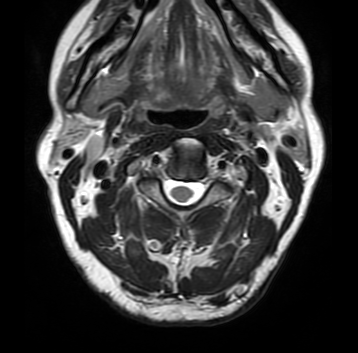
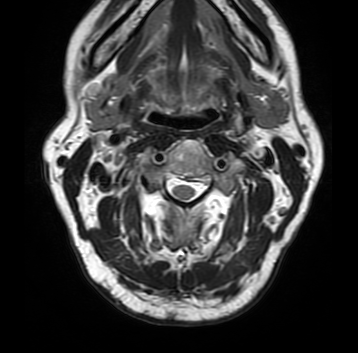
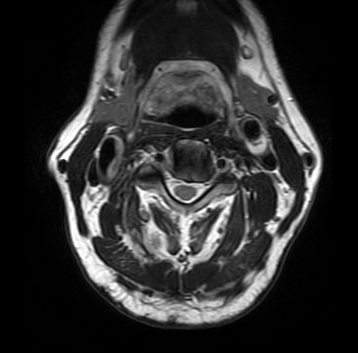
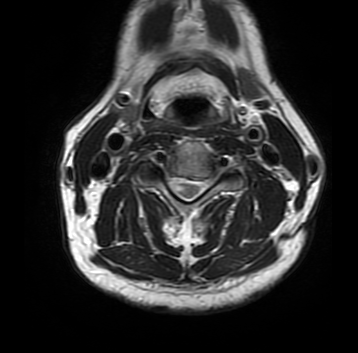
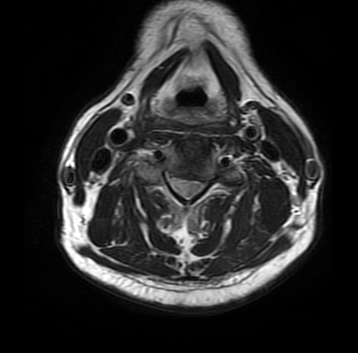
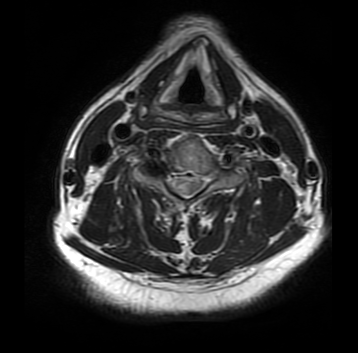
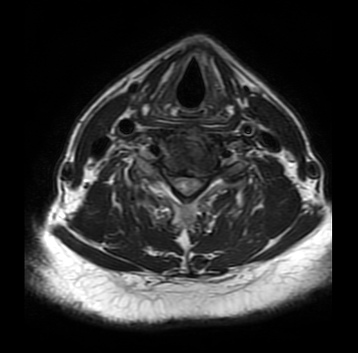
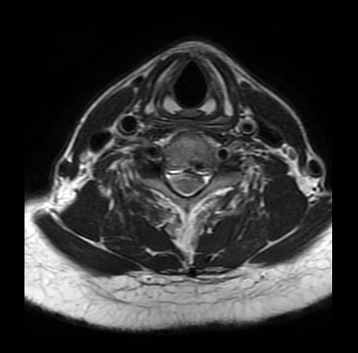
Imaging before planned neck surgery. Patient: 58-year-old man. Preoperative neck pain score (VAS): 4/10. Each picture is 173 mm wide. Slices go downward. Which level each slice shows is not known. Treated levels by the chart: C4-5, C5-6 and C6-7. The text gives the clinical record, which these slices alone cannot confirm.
Study: This is a transverse T2 MRI of the neck.
Diagnosis: symptomatic cervical spondylosis. Treatment: anterior cervical discectomy and fusion (ACDF).